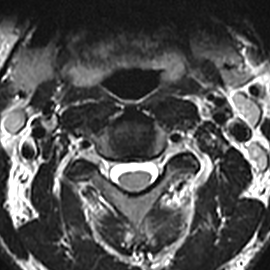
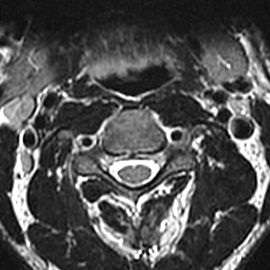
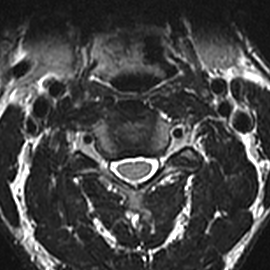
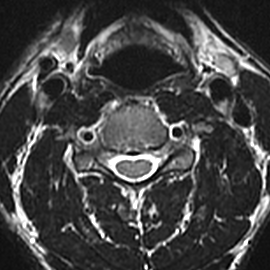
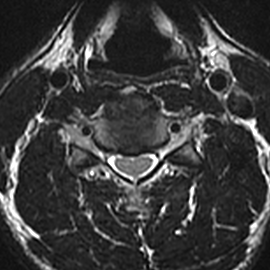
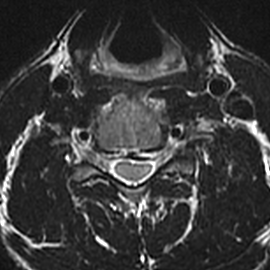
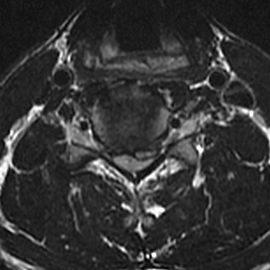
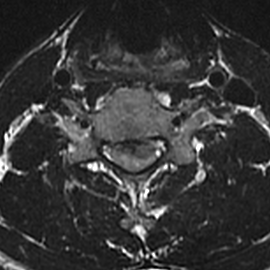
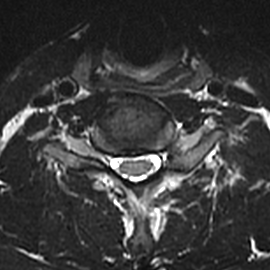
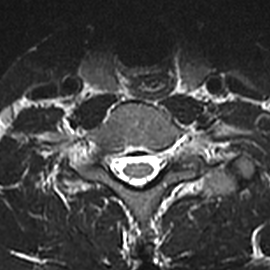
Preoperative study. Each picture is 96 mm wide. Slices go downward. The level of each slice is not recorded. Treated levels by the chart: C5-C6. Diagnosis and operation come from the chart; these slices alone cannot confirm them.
{"study": "transverse T2 MRI", "clinical_diagnosis": "spondylosis of the cervical spine", "operation": "anterior discectomy and fusion"}